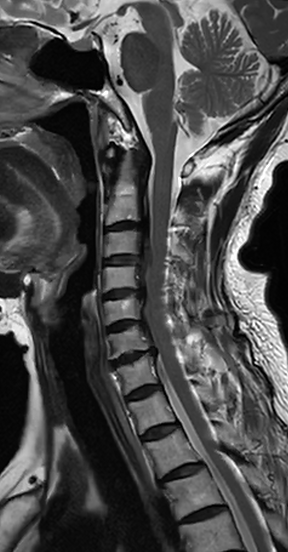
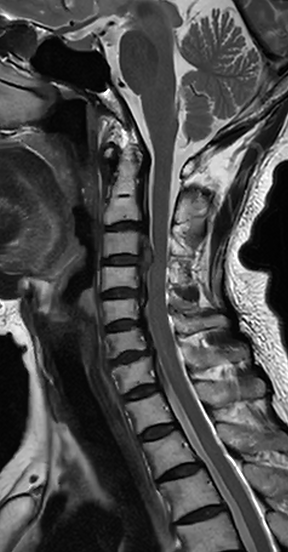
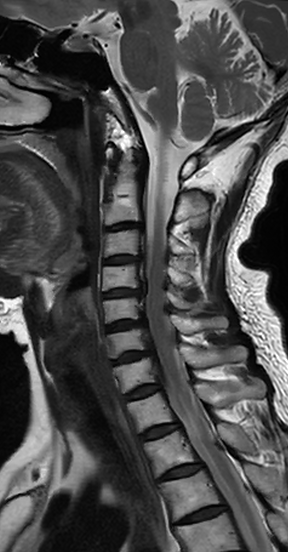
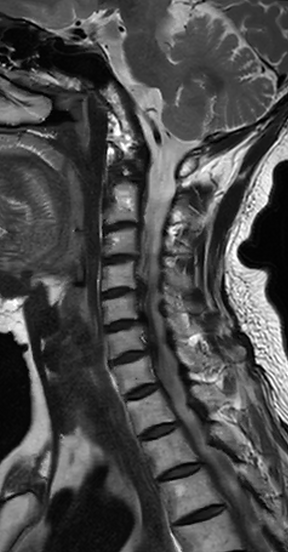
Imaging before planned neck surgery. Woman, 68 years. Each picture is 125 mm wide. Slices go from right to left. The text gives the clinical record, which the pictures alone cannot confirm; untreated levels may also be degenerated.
Study: Sagittal T2-weighted MRI of the cervical spine.
The patient has cervical spondylosis. Surgery treated C3/C4 and C4/C5. Treatment: anterior discectomy and fusion, C3/C4 and C4/C5.